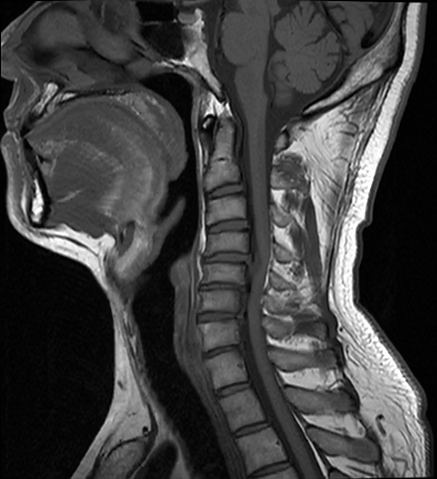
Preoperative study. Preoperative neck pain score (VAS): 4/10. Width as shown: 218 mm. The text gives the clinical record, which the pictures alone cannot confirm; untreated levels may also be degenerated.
Study: This is a T1-weighted MRI in the sagittal plane of the neck.
Clinical diagnosis: cervical spondylotic myeloradiculopathy. Surgery treated C4/C5 and C5/C6. The patient went on to ACCF of C5, which treats C4/C5 and C5/C6.